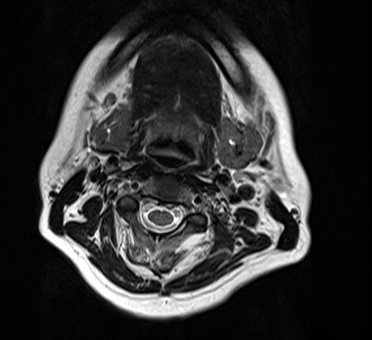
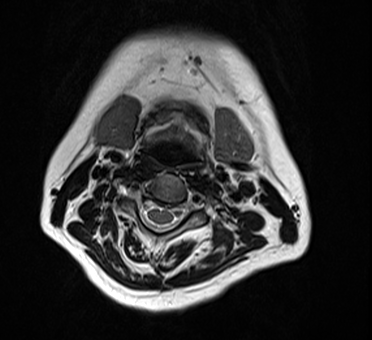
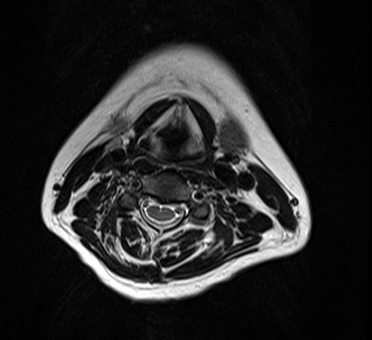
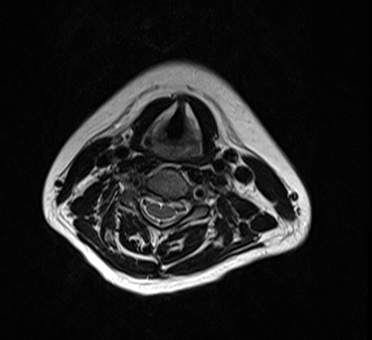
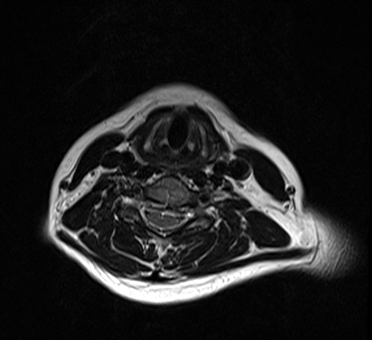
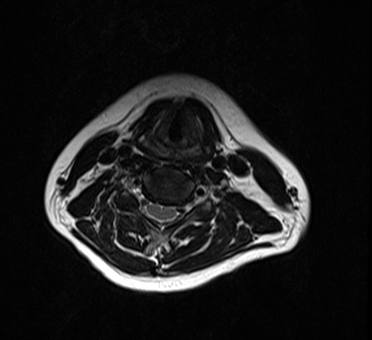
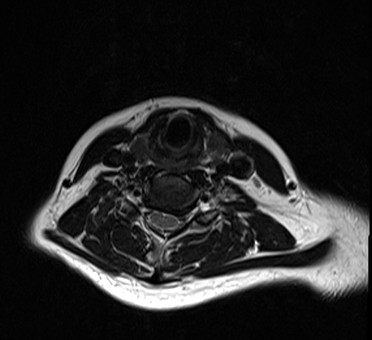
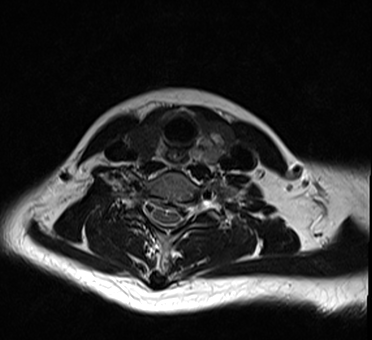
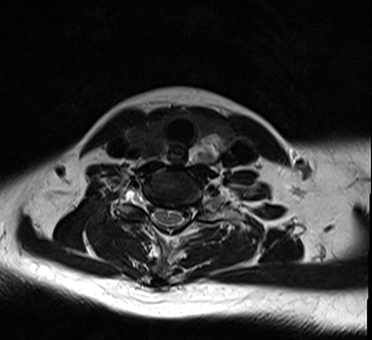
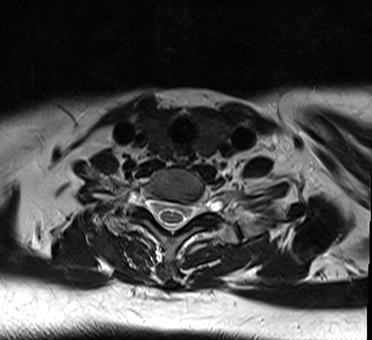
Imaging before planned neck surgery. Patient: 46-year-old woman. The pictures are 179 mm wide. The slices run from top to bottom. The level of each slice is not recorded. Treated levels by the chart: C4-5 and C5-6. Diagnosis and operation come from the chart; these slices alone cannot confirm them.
This is a T2-weighted MRI in the axial plane of the neck. The patient has symptomatic cervical spondylosis. The patient went on to ACDF.